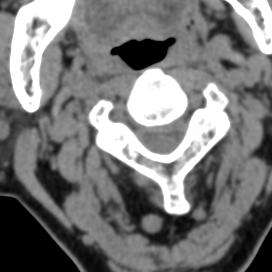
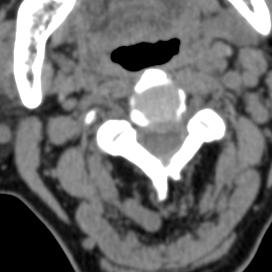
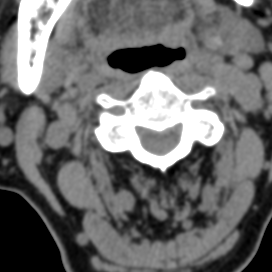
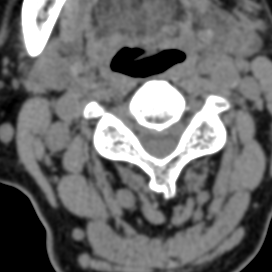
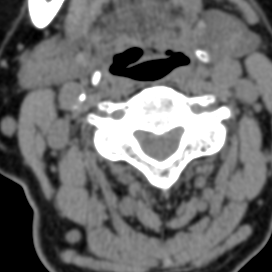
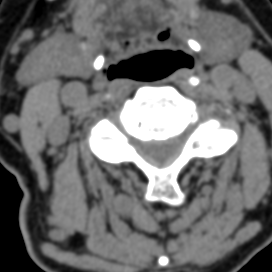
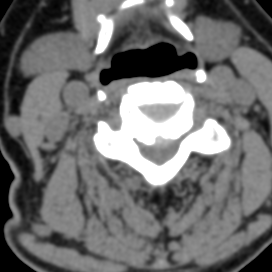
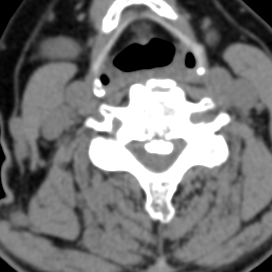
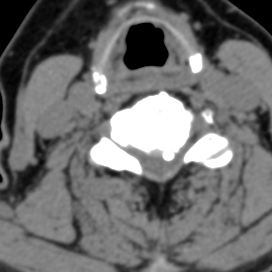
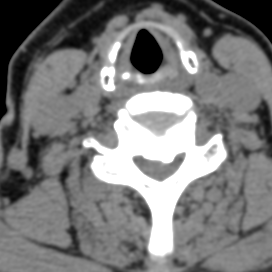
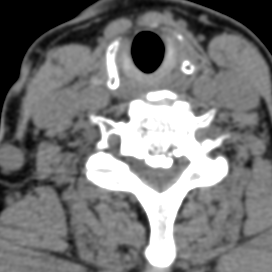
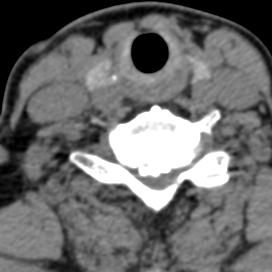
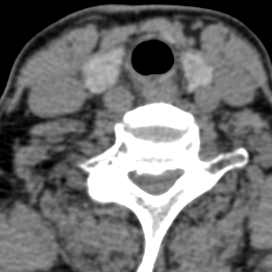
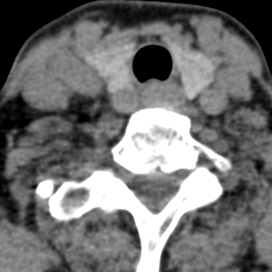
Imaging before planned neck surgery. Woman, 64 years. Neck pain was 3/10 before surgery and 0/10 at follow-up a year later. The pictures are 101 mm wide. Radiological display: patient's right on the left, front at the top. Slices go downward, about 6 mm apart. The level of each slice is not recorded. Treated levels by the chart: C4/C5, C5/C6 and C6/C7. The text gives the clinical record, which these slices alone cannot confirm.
Cervical spine, axial CT in a soft-tissue window. The clinical diagnosis was symptomatic cervical spondylosis. Treatment: anterior cervical discectomy and fusion.